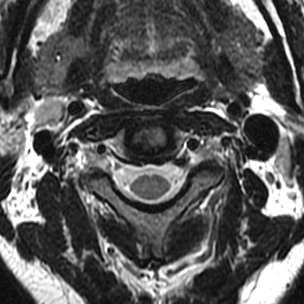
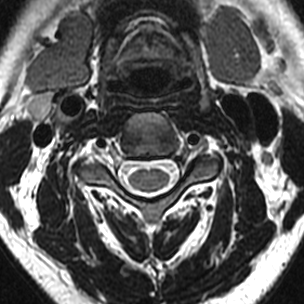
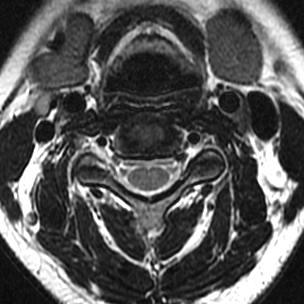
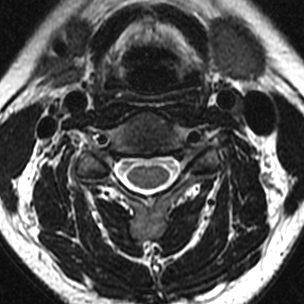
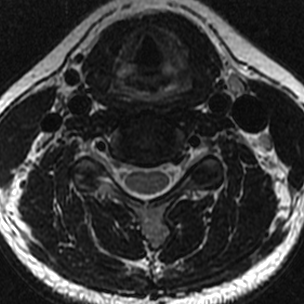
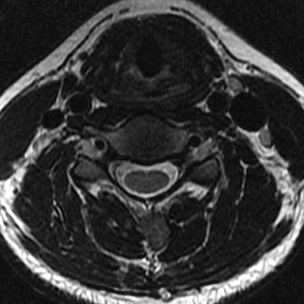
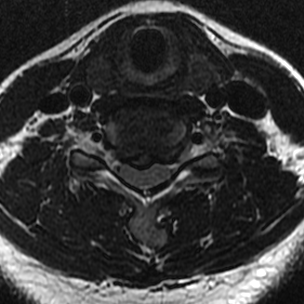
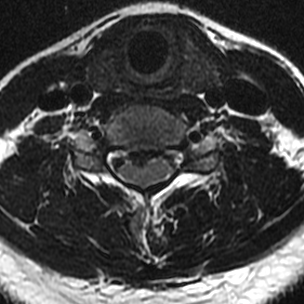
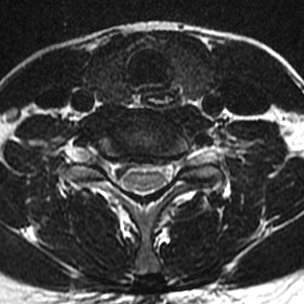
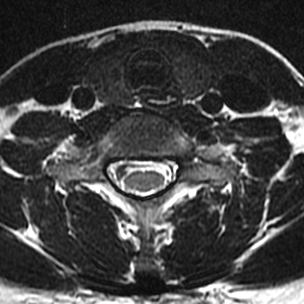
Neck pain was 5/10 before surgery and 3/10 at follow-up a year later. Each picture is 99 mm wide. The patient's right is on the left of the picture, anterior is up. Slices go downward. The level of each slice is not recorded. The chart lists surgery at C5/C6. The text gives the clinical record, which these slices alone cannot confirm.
This is a transverse T2 MRI of the neck. Clinical diagnosis: cervical spondylosis. Surgery was ACDF.